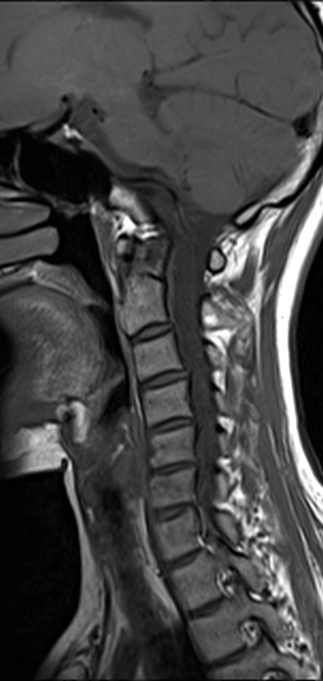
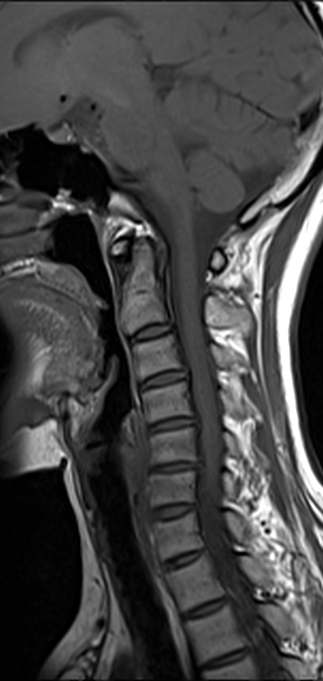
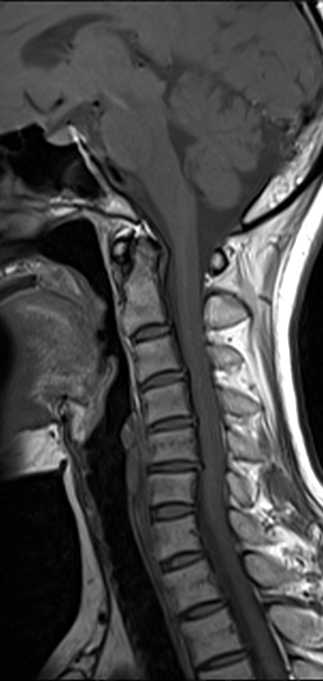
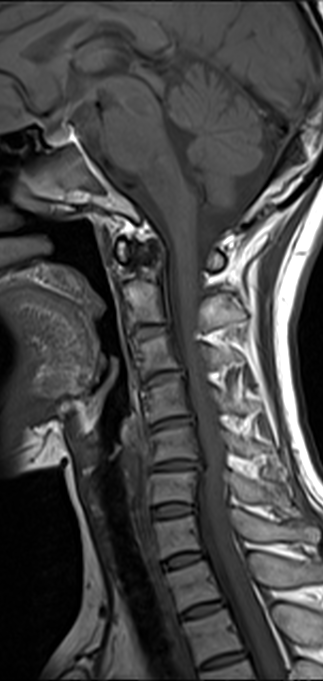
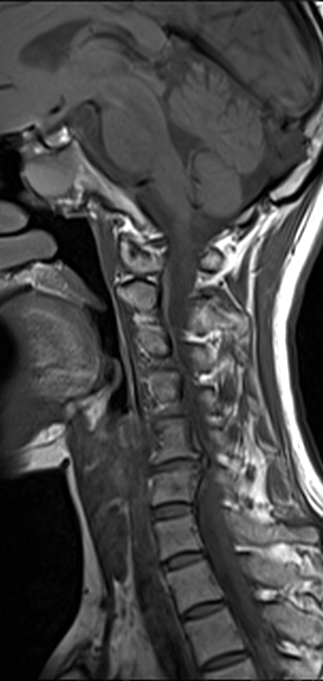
Images 1 to 5: sagittal T1 MRI.
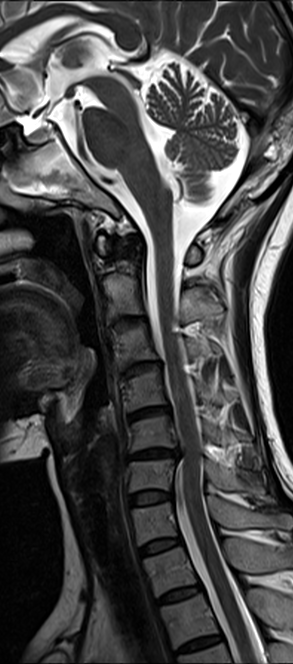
Image 6: sagittal T2 MRI.
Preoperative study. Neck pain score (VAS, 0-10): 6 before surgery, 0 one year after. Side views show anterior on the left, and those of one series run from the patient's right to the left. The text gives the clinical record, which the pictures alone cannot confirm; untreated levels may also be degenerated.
The clinical diagnosis was spondylosis of the cervical spine. The level chosen for surgery is C5-6. Surgery was anterior cervical discectomy and fusion at C5-6.